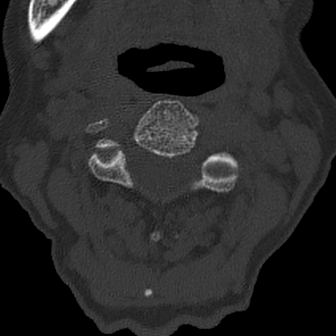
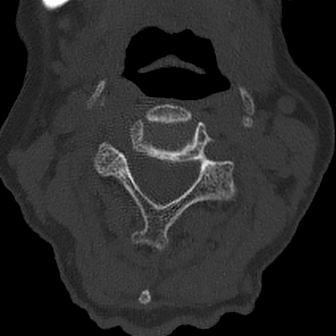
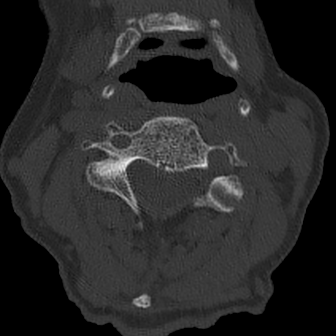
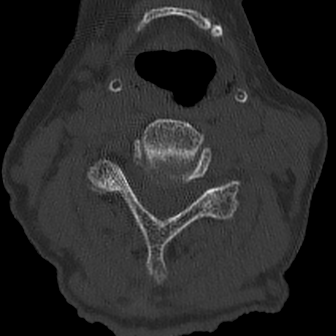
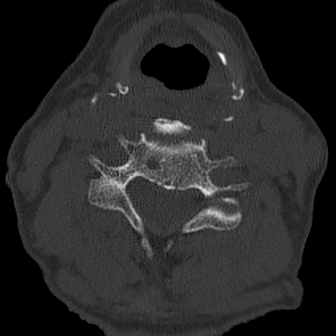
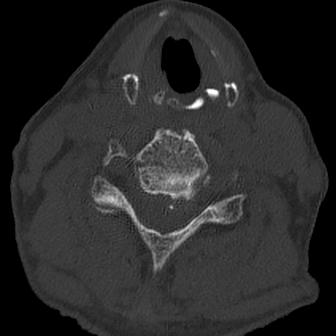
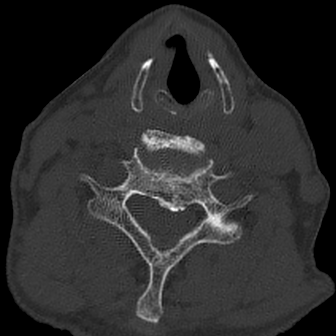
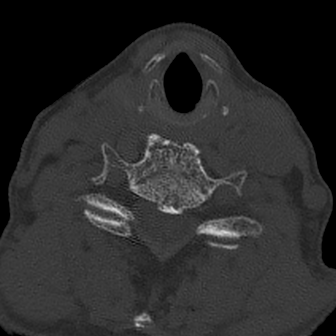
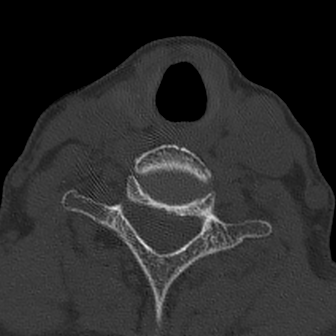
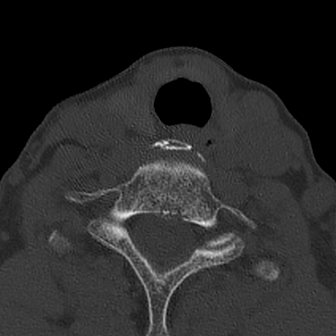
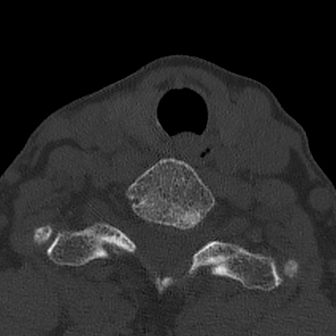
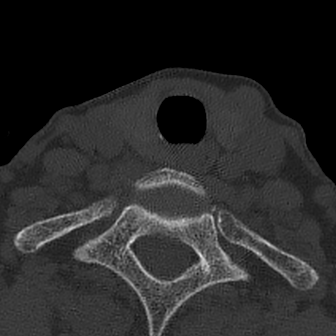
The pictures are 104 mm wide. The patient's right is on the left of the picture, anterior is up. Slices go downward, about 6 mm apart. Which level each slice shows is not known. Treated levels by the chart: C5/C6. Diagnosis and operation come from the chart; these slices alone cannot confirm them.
Study: Cervical spine, axial CT.
Clinical diagnosis: spondylosis of the cervical spine. Surgery was anterior cervical discectomy and fusion.